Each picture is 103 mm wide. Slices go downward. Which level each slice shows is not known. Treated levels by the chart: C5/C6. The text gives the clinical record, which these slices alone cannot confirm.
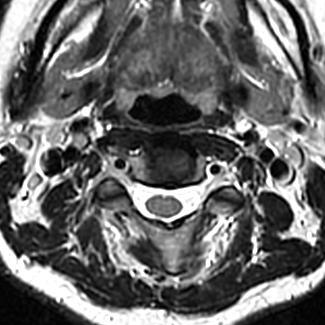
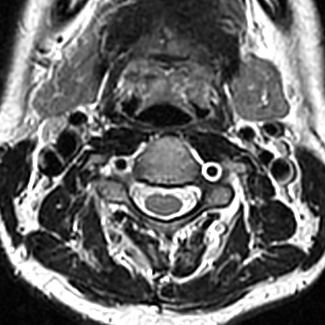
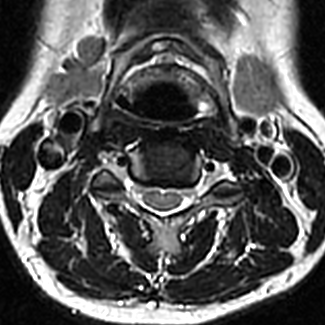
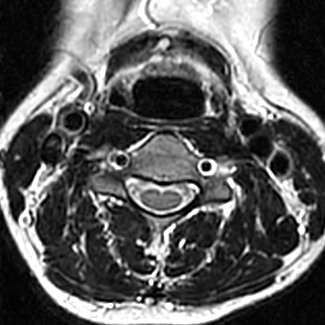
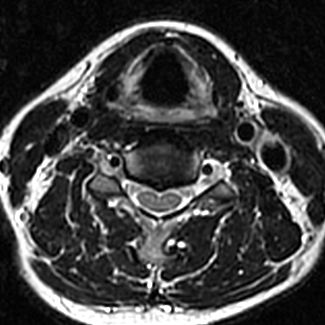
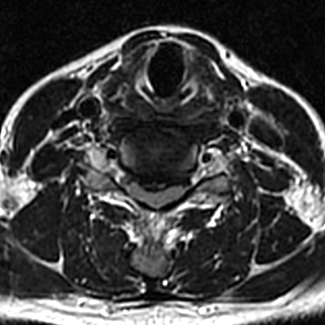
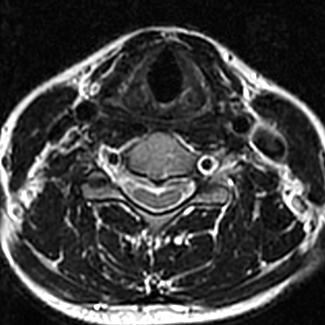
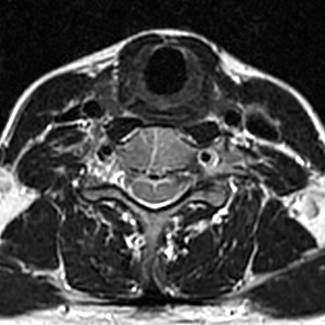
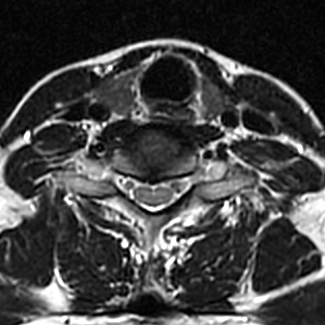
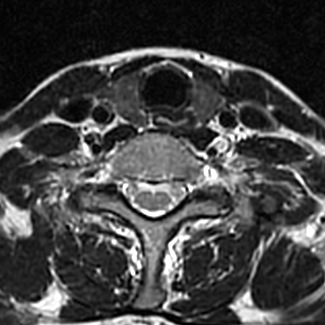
This is an axial T2-weighted MRI of the neck. The clinical diagnosis was cervical spondylosis with both myelopathy and radiculopathy.